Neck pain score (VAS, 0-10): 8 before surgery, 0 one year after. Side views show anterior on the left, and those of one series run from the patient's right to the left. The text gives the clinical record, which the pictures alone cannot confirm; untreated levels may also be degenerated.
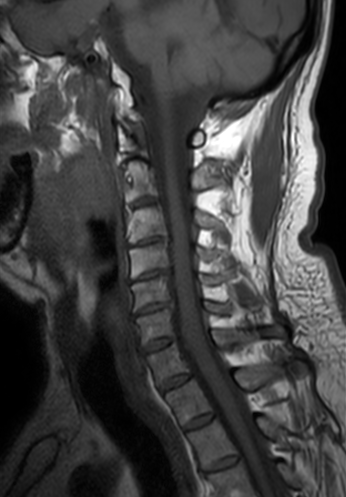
Image 1: T1-weighted MRI in the sagittal plane.
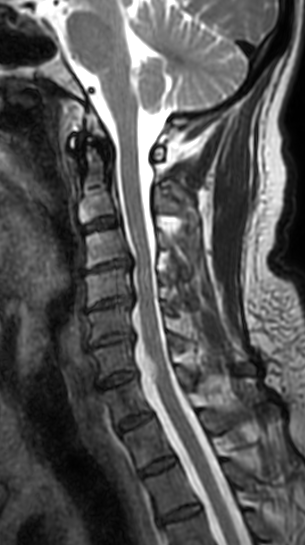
Image 2: sagittal T2 MRI.
Clinical diagnosis: cervical spondylosis. The treated levels are C4-5 and C5-6. The patient went on to anterior cervical discectomy and fusion (ACDF) at C4-5 and C5-6.